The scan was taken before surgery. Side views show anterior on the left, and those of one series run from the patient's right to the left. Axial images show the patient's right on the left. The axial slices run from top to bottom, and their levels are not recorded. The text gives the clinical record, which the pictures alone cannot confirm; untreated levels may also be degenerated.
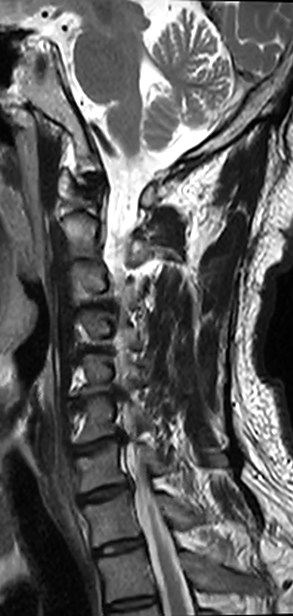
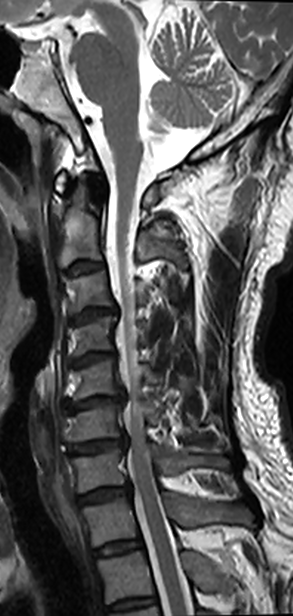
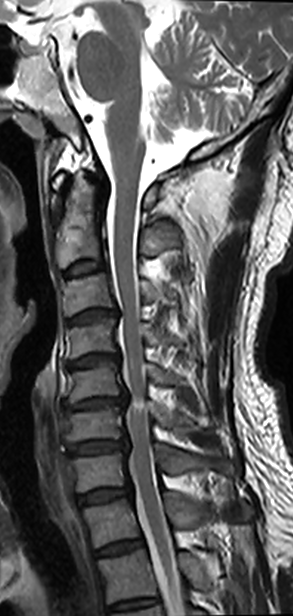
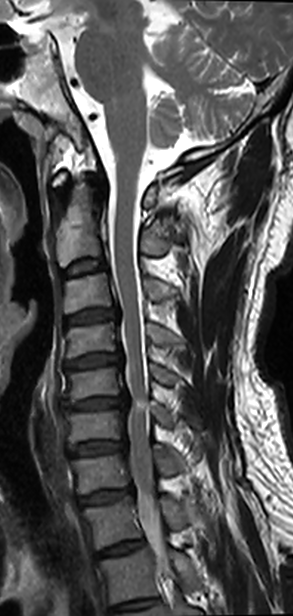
Images 1 to 4: T2-weighted MRI in the sagittal plane.
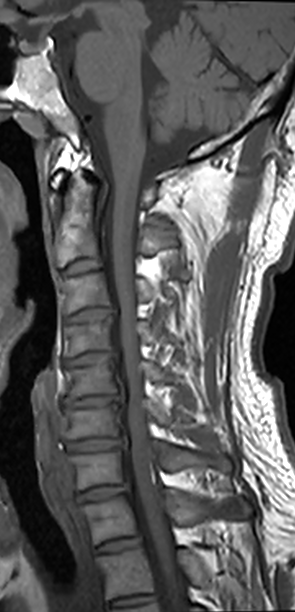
Image 5: sagittal T1 MRI.
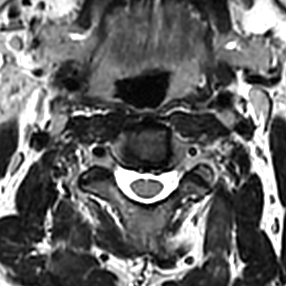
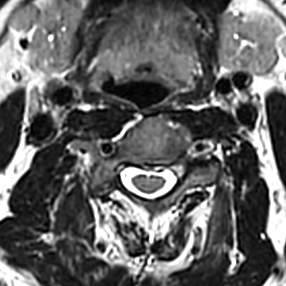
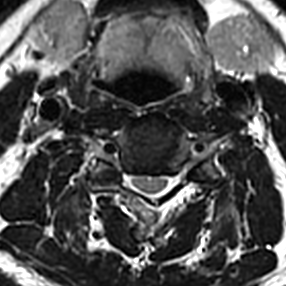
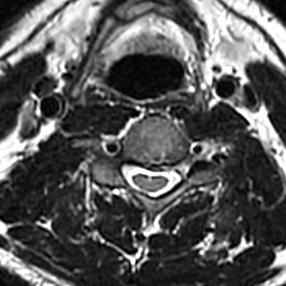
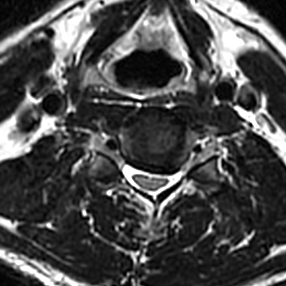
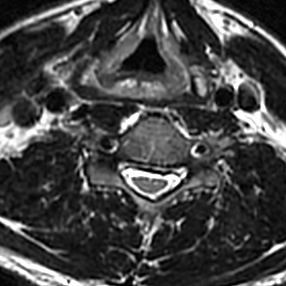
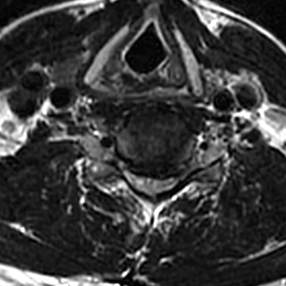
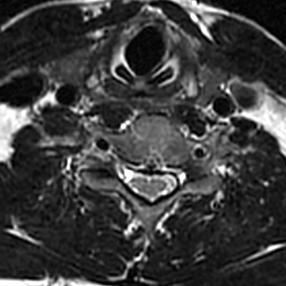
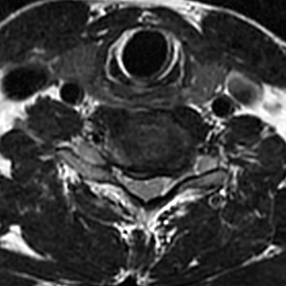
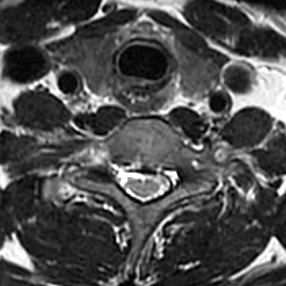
Images 6 to 15: T2-weighted MRI in the axial plane.
The patient has spondylosis of the cervical spine. The levels chosen for surgery are C5-6 and C6-7. Surgery was anterior discectomy and fusion at C5-6 and C6-7.